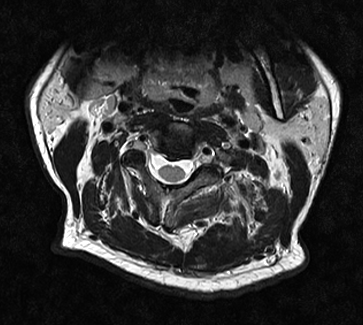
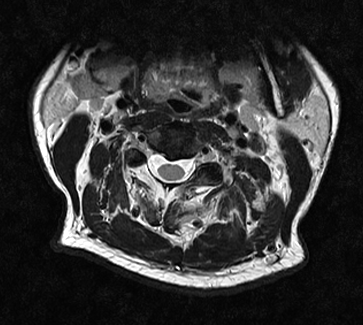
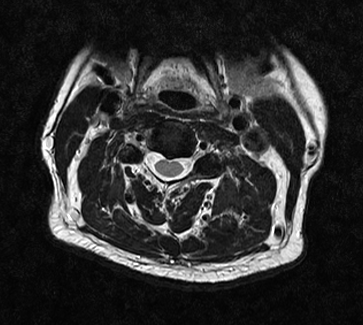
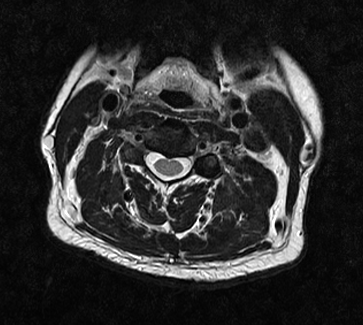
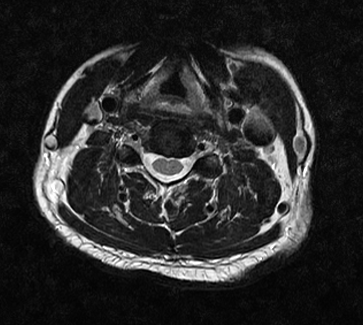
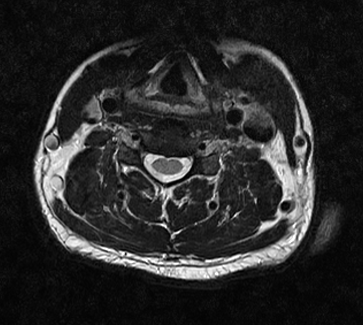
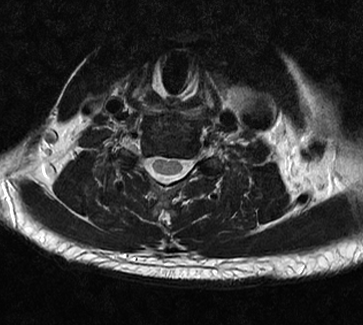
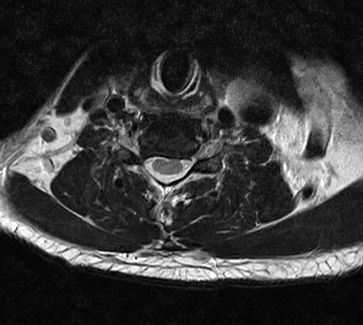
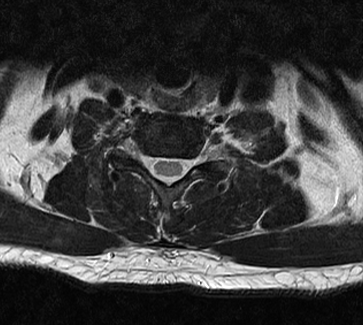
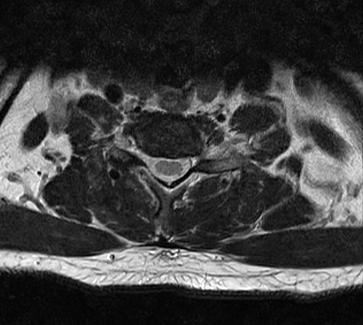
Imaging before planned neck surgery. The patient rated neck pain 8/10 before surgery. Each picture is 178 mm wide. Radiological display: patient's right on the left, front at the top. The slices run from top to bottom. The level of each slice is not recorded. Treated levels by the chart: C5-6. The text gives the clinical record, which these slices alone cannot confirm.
- This is an axial T2-weighted MRI of the neck.
- The patient has cervical spondylosis.
- The patient went on to ACDF.